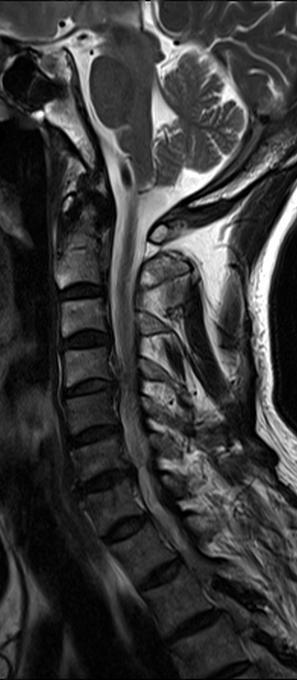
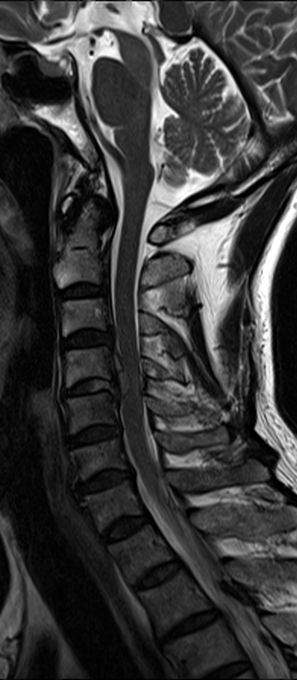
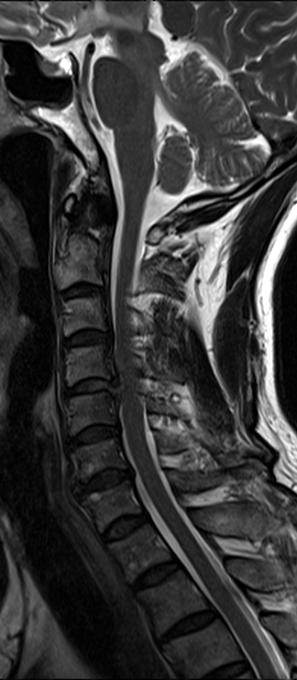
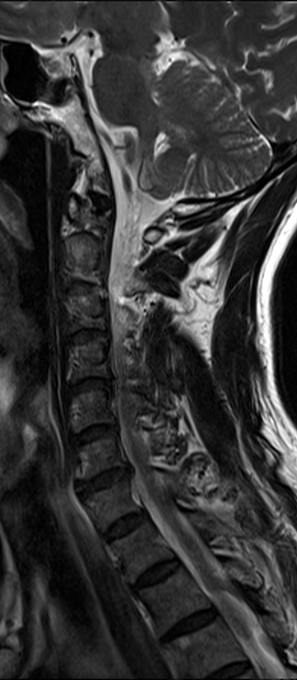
Images 1 to 4: sagittal T2-weighted MRI.
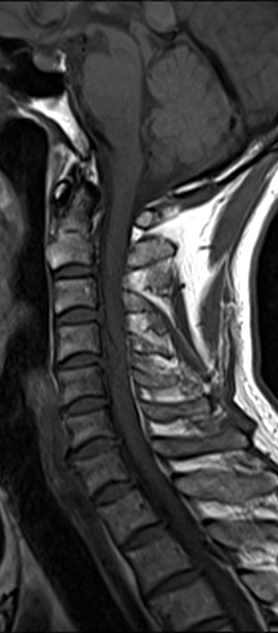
Image 5: sagittal T1-weighted MRI.
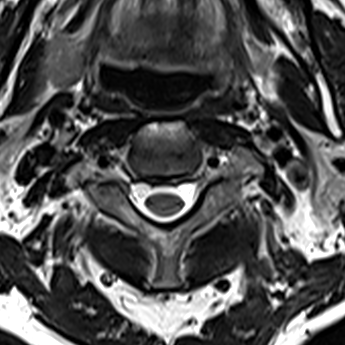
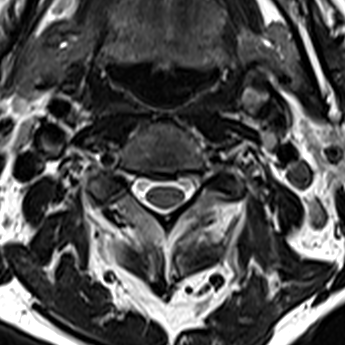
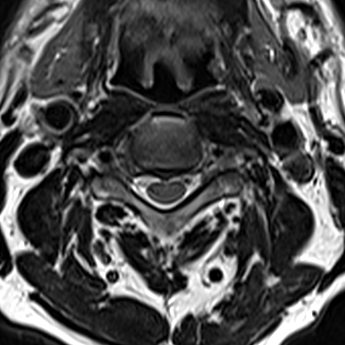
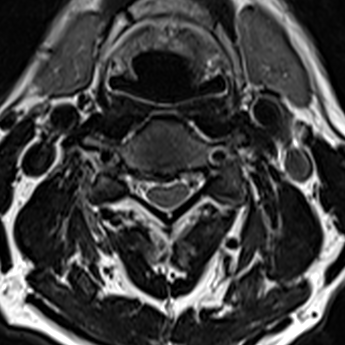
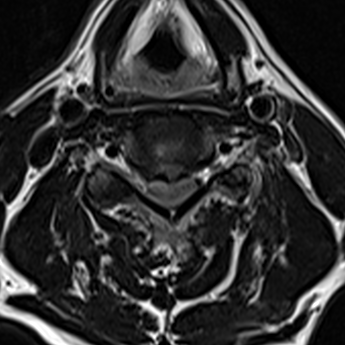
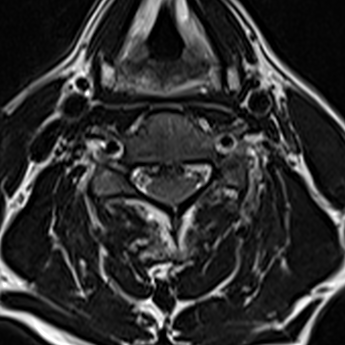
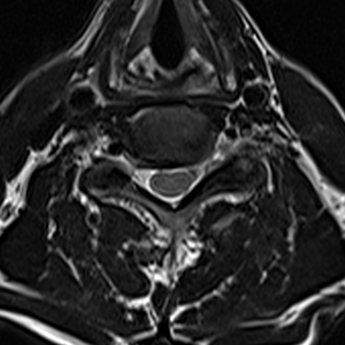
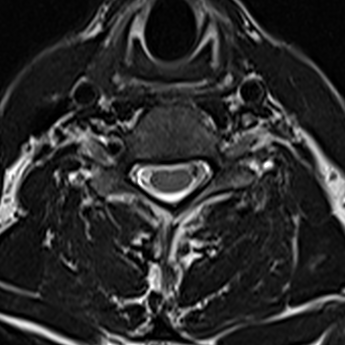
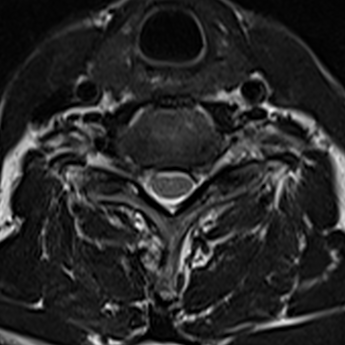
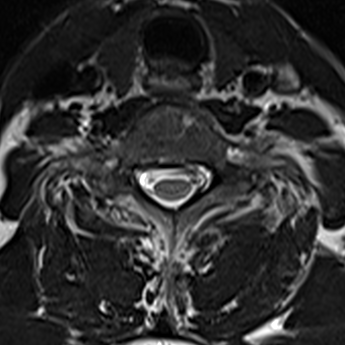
Images 6 to 15: axial T2-weighted MRI.
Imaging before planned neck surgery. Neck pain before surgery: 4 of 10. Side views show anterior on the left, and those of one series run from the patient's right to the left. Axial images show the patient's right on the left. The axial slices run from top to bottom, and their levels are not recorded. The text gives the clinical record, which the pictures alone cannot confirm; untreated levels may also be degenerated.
Diagnosis: spondylosis of the cervical spine. Surgery treated C3/C4 and C4/C5. Treatment: anterior discectomy and fusion, C3/C4 and C4/C5.